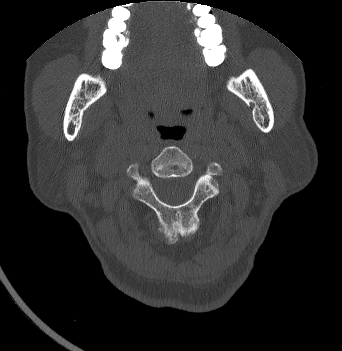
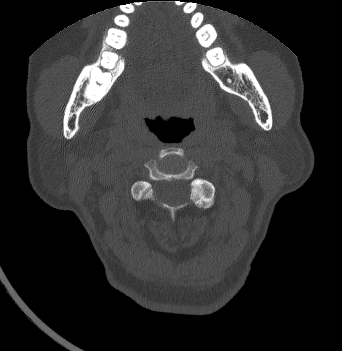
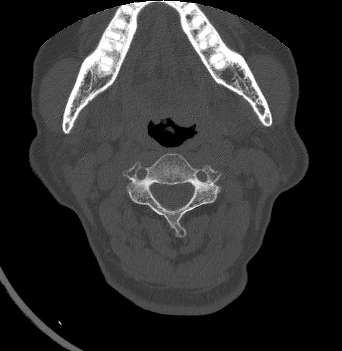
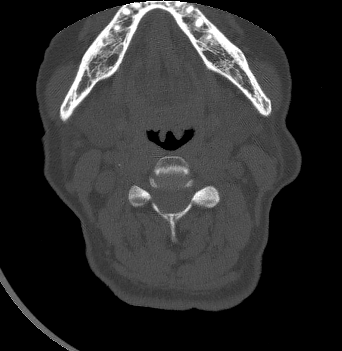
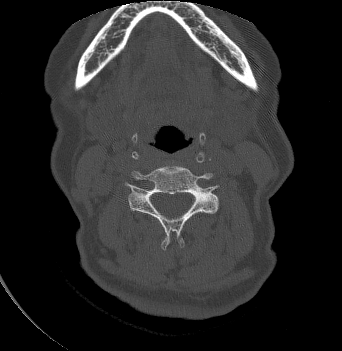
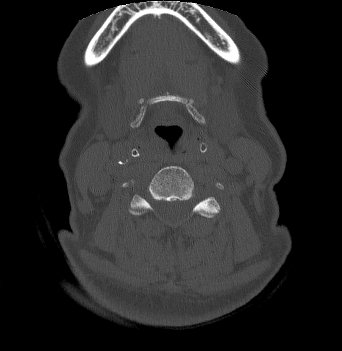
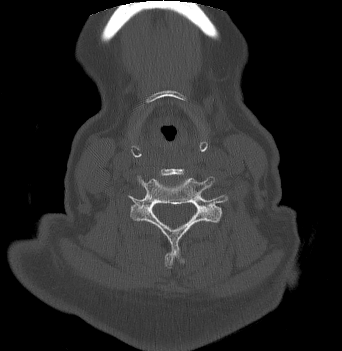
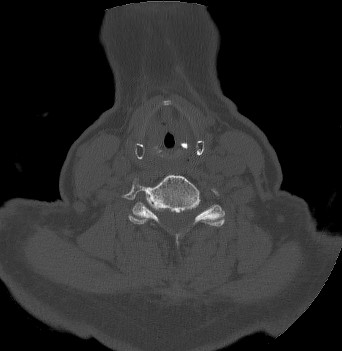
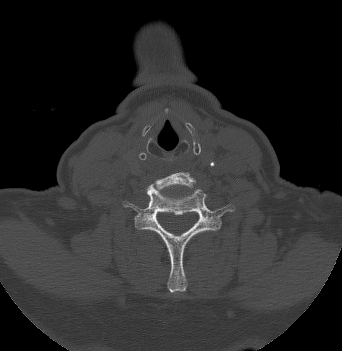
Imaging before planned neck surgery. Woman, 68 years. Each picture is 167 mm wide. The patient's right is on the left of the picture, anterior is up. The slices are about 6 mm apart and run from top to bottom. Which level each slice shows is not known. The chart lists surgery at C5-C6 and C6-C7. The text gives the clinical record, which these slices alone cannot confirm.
Cervical spine, axial CT in a bone window. Diagnosis: symptomatic cervical spondylosis.